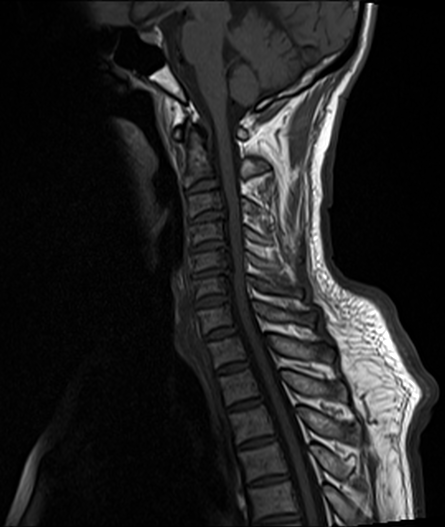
Image 1: sagittal T1-weighted MRI.
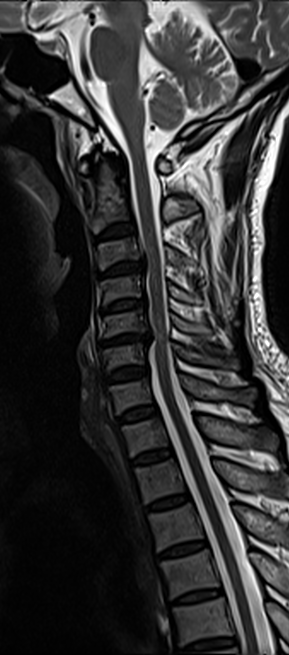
Image 2: sagittal T2 MRI.
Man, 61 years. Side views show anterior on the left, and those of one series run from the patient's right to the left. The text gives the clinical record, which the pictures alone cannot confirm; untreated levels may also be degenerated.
Diagnosis: symptomatic cervical spondylosis. The levels chosen for surgery are C3-C4, C4-C5 and C5-C6. Surgery was ACDF at C3-C4, C4-C5 and C5-C6.